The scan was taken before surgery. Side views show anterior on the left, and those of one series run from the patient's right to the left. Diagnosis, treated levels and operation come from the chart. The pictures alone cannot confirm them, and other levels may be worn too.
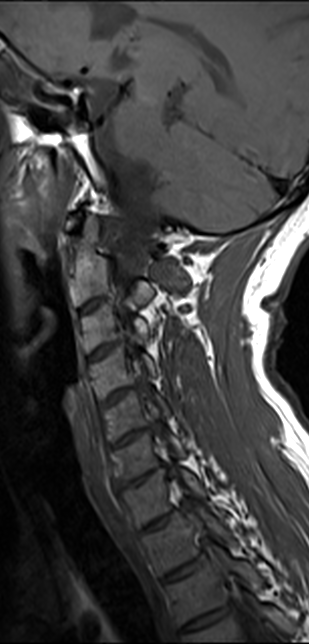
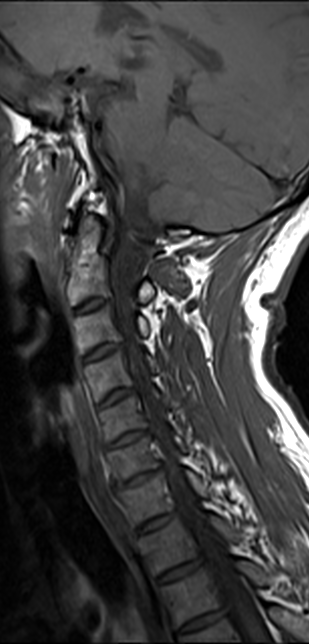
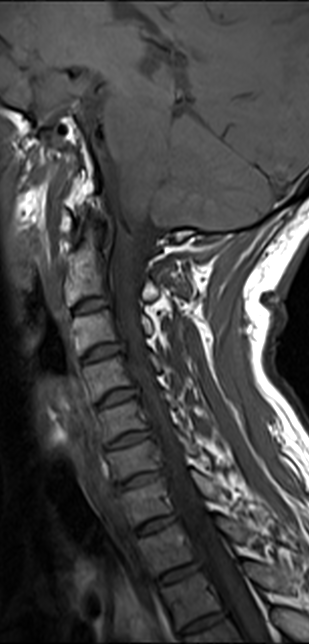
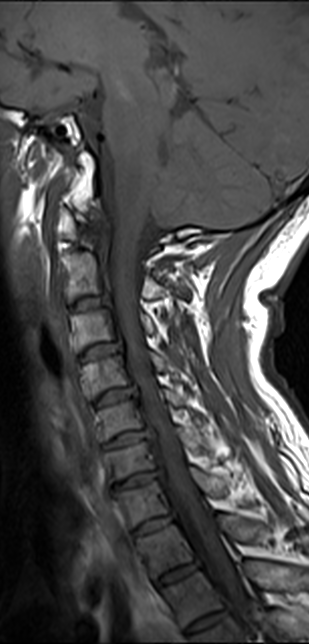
Images 1 to 4: sagittal T1-weighted MRI.
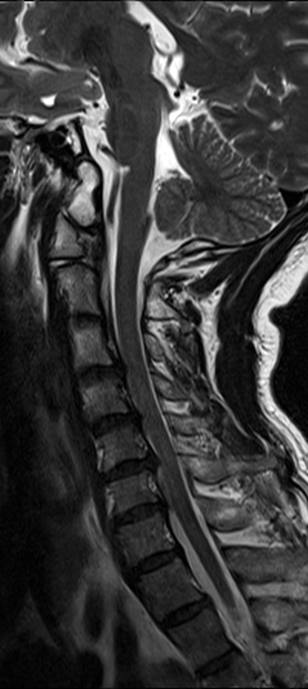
Image 5: sagittal T2 MRI.
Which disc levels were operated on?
C5-C6 and C6-C7.
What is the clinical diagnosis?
Spondylosis of the cervical spine.
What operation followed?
Treatment: anterior cervical discectomy and fusion (ACDF), C5-C6 and C6-C7.